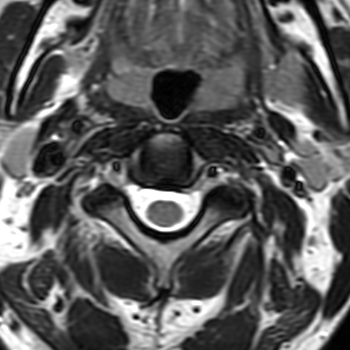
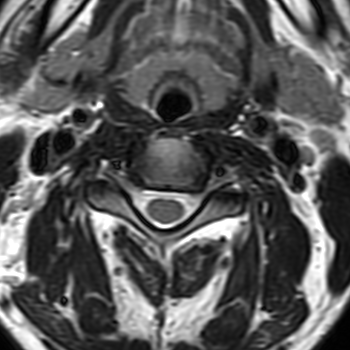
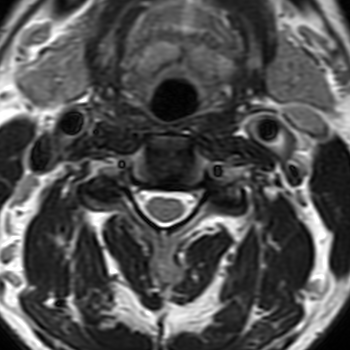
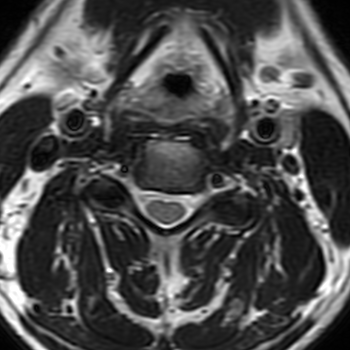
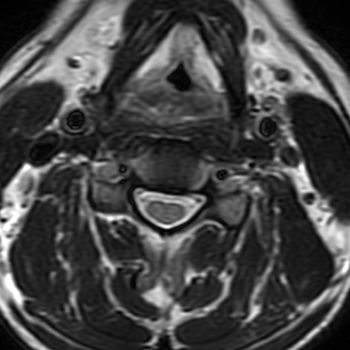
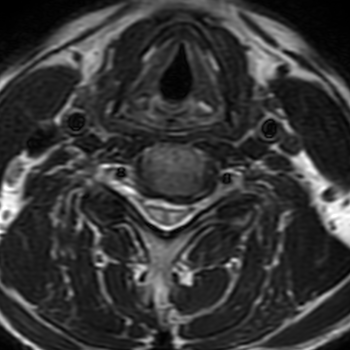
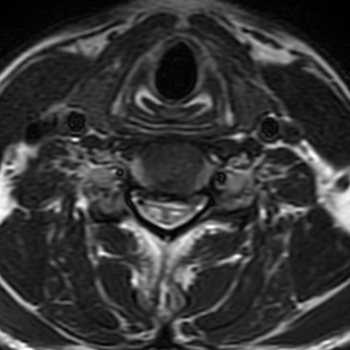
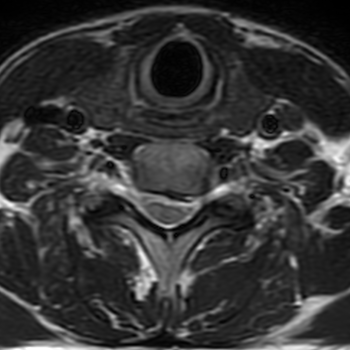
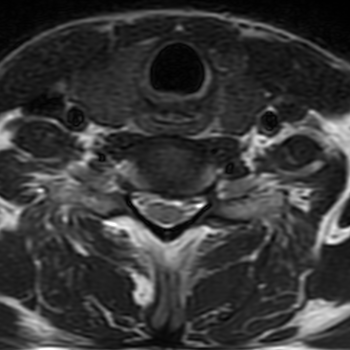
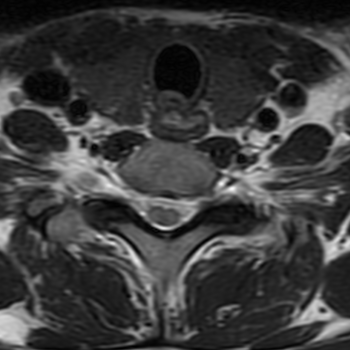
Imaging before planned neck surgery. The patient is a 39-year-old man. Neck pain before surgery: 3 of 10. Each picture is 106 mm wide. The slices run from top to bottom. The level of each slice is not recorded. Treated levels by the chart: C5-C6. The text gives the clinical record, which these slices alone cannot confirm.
Cervical spine, transverse T2 MRI. The clinical diagnosis was cervical spondylosis. The patient went on to anterior cervical discectomy and fusion (ACDF).